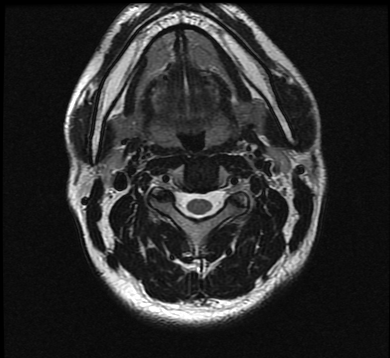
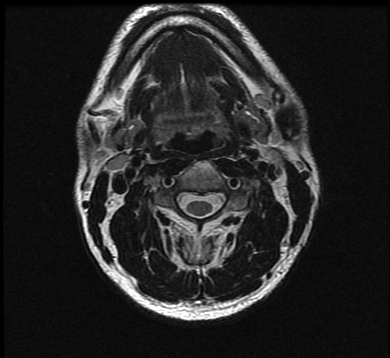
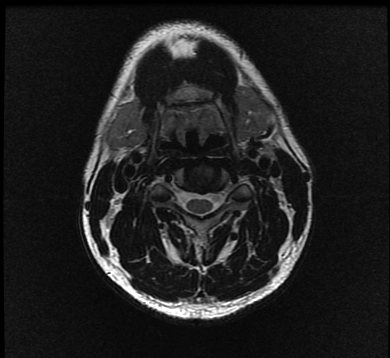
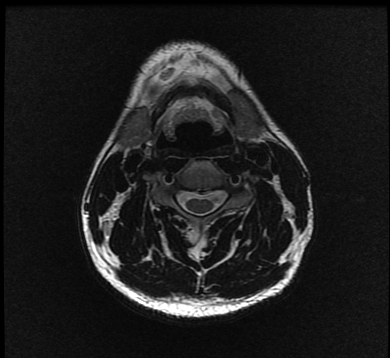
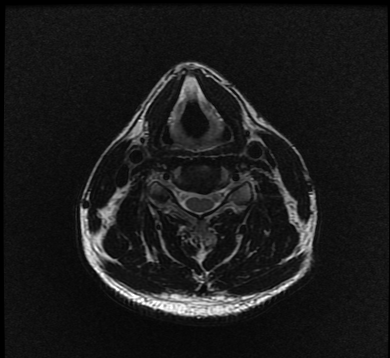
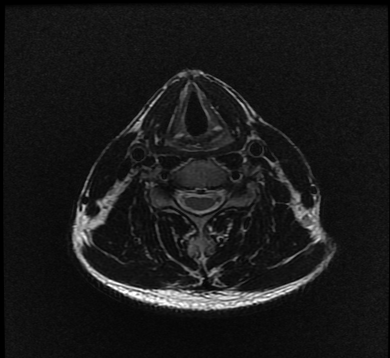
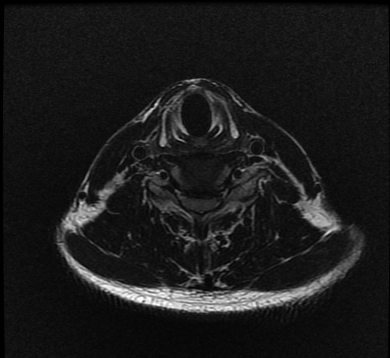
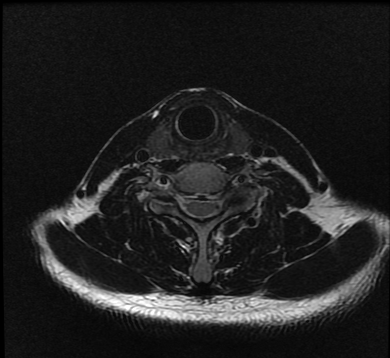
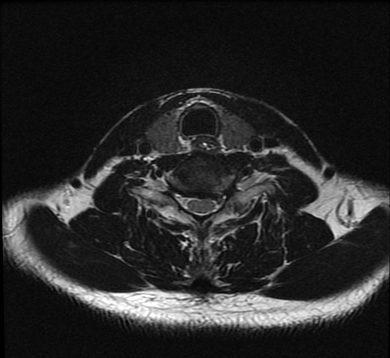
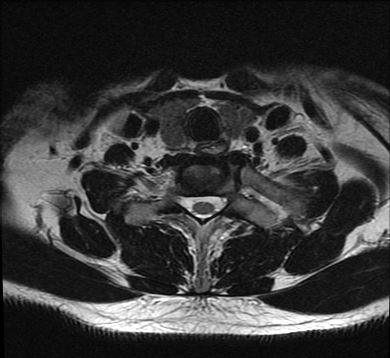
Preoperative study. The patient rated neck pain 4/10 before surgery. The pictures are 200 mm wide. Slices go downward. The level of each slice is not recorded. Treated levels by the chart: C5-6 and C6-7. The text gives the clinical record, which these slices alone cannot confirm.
Axial T2-weighted MRI of the cervical spine. The clinical diagnosis was symptomatic cervical spondylosis.